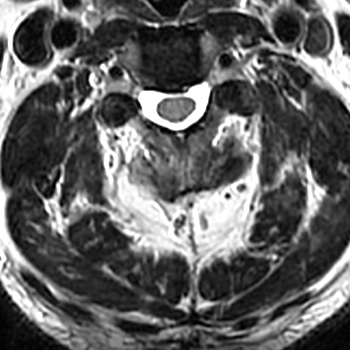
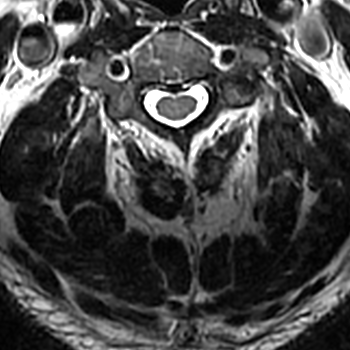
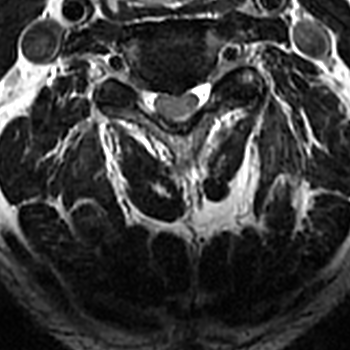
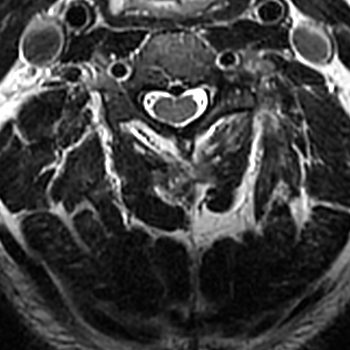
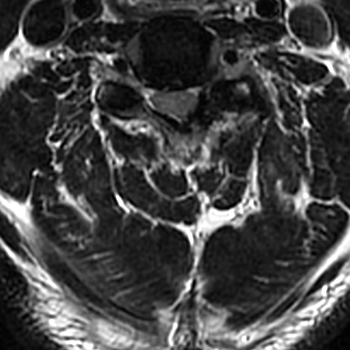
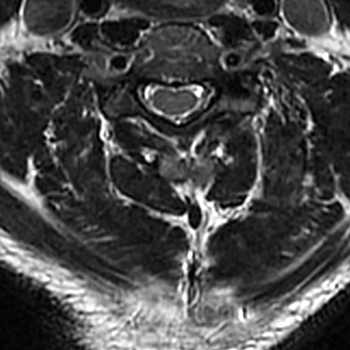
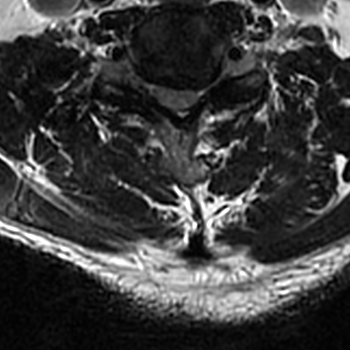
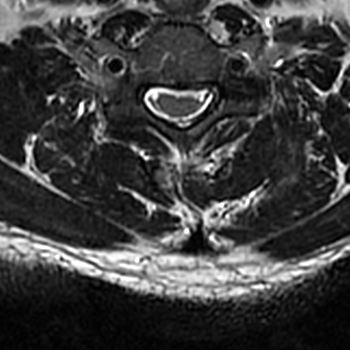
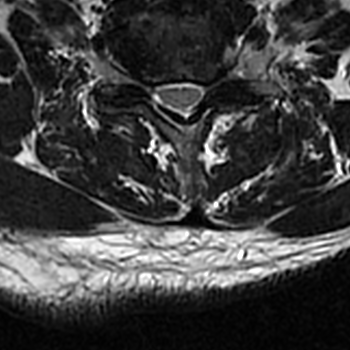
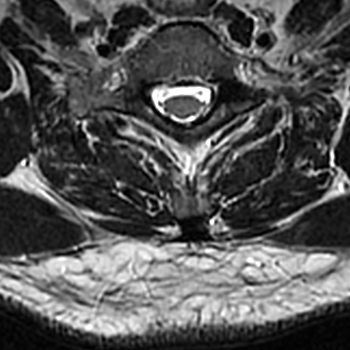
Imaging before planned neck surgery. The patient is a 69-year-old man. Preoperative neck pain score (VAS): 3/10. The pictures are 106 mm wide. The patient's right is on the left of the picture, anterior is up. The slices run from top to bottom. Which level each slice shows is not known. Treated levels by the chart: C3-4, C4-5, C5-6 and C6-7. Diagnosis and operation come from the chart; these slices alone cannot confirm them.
This is an axial T2-weighted MRI of the neck. Clinical diagnosis: spondylosis of the cervical spine. Treatment: ACDF.